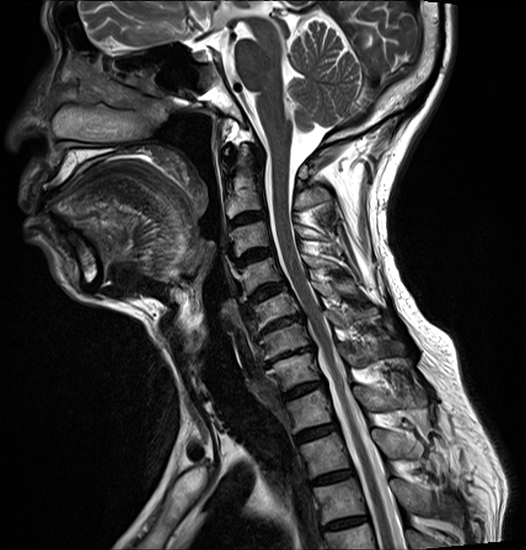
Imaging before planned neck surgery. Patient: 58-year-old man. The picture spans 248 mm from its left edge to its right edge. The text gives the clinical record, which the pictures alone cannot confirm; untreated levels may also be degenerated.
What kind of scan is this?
This is a sagittal T2 MRI of the neck.
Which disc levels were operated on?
C4/C5 and C5/C6.
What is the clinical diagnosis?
Symptomatic cervical spondylosis.
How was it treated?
The patient went on to anterior corpectomy and fusion of C5, which treats C4/C5 and C5/C6.